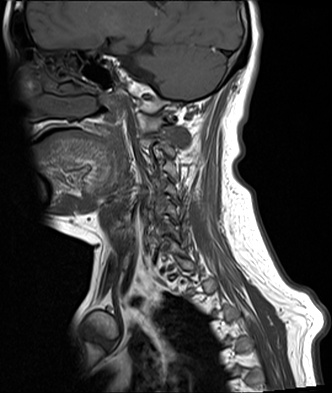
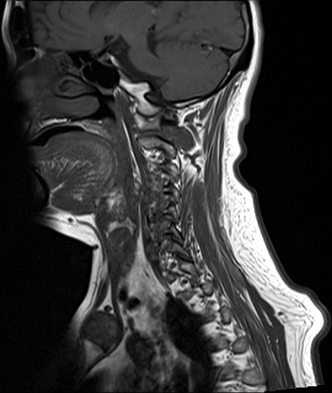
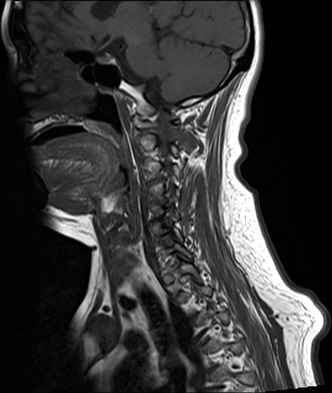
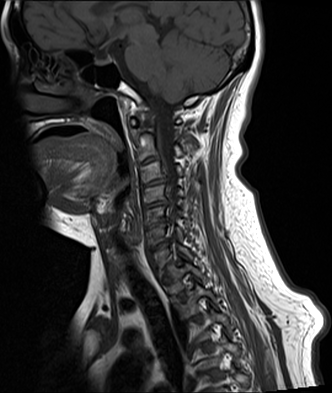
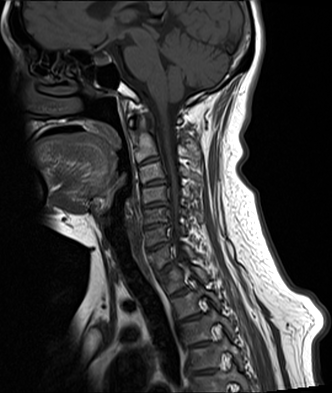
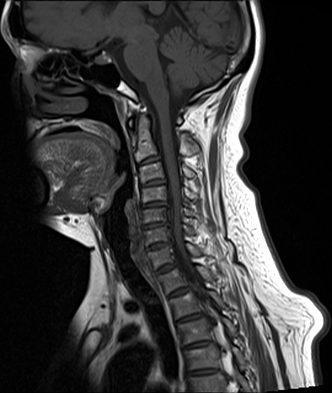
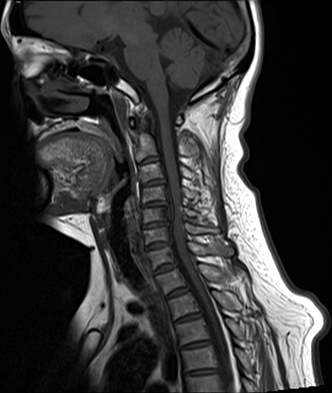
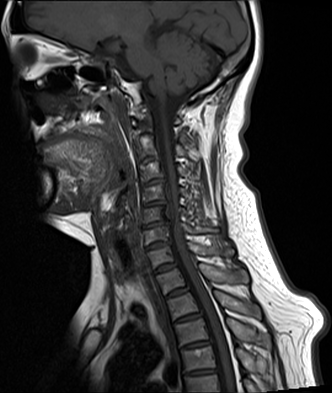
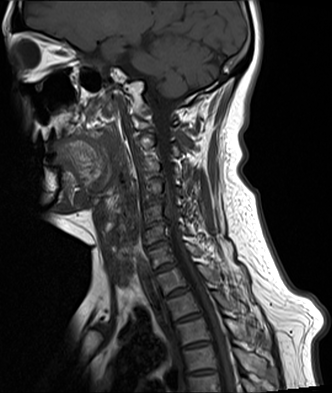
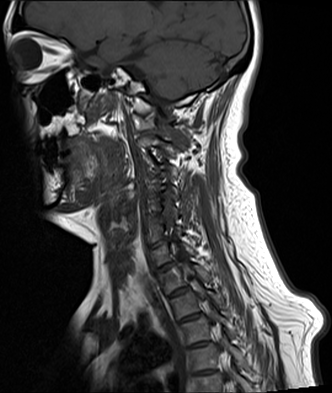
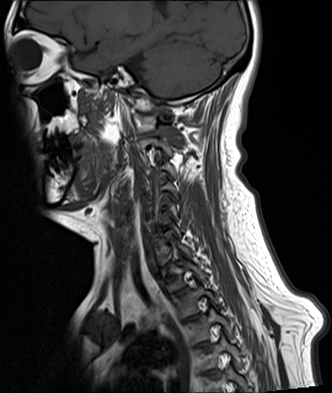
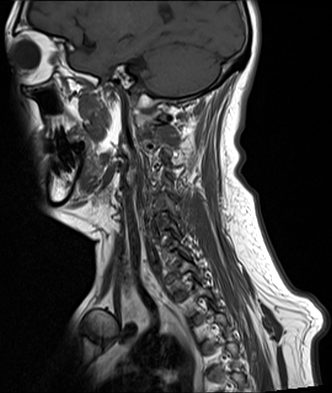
Images 1 to 12: T1-weighted MRI in the sagittal plane.
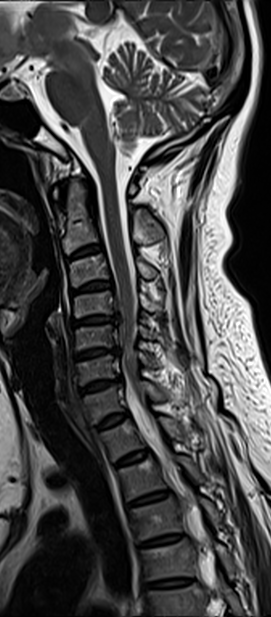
Image 13: sagittal T2-weighted MRI.
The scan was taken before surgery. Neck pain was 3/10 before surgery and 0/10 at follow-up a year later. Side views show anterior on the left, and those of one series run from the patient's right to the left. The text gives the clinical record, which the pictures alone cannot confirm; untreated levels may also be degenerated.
Diagnosis: cervical spondylosis. The treated levels are C4/C5 and C5/C6.